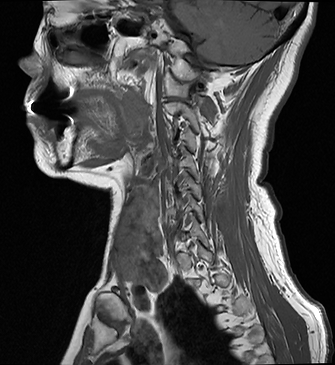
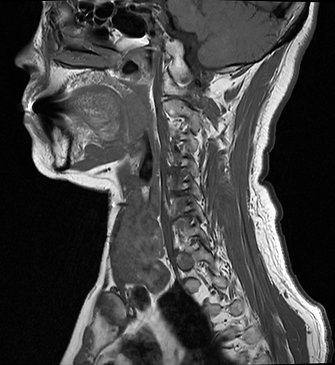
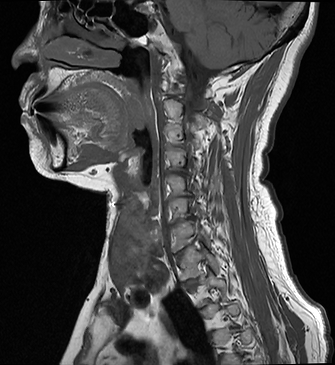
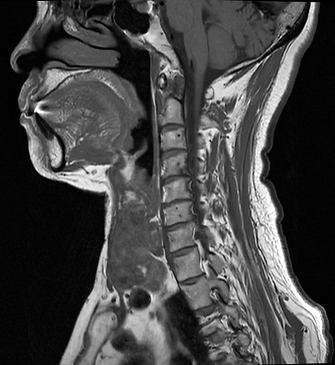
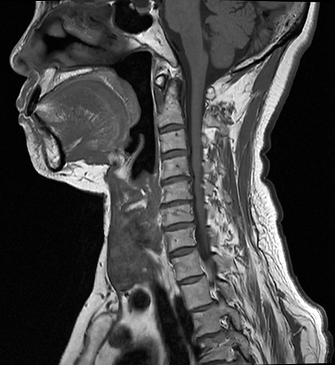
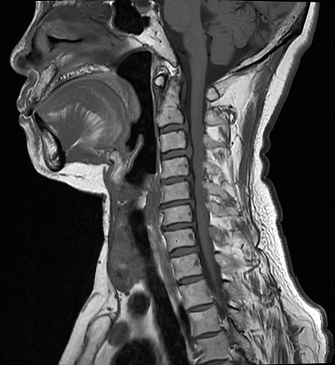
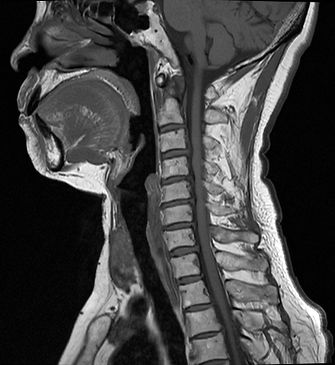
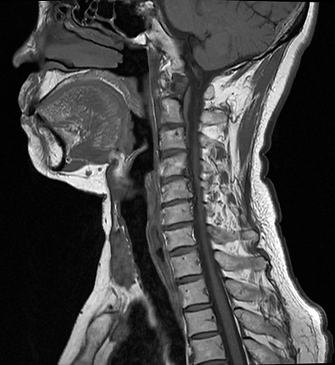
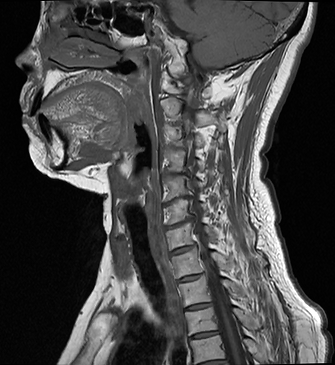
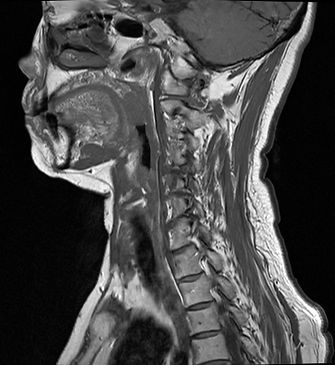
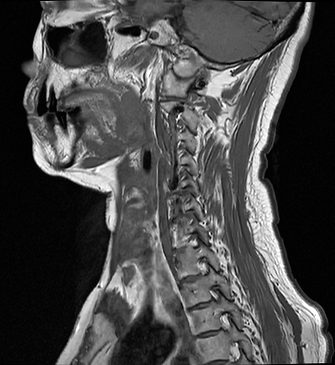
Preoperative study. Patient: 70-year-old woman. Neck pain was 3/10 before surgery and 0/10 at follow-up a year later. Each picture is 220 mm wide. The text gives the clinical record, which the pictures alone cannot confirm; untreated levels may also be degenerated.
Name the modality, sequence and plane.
Cervical spine, sagittal T1 MRI.
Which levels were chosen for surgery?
C4-5 and C5-6.
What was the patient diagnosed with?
Spondylosis of the cervical spine.
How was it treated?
Surgery was anterior cervical discectomy and fusion (ACDF) at C4-5 and C5-6.